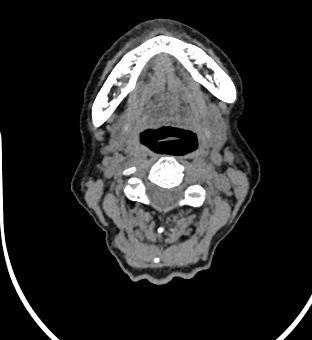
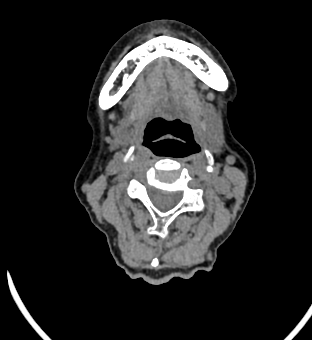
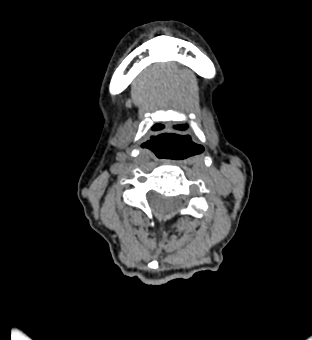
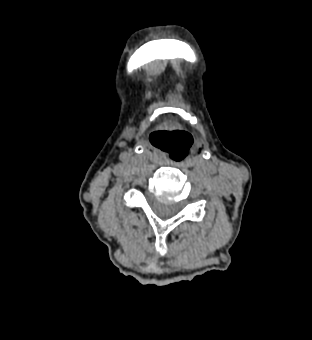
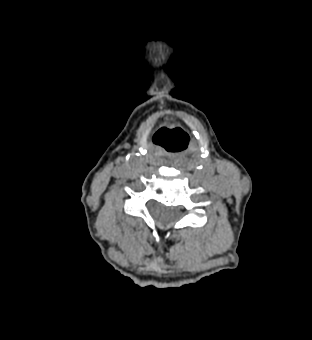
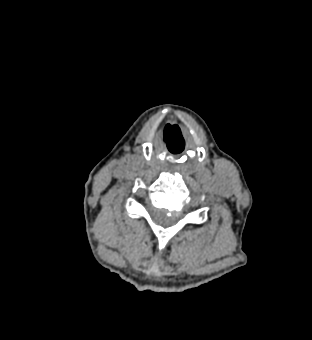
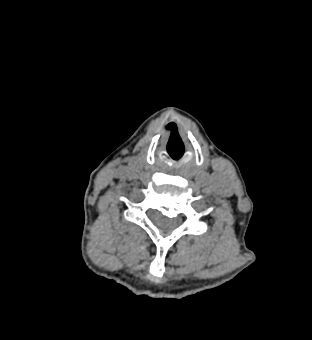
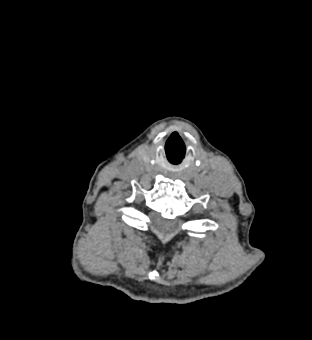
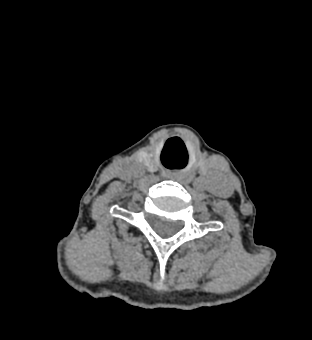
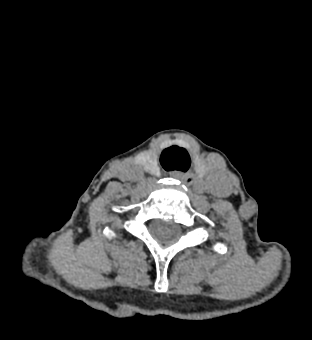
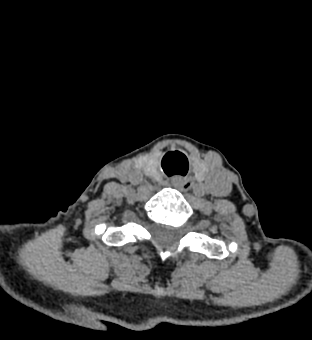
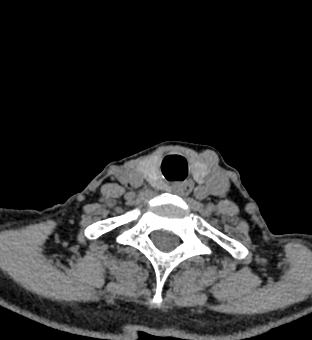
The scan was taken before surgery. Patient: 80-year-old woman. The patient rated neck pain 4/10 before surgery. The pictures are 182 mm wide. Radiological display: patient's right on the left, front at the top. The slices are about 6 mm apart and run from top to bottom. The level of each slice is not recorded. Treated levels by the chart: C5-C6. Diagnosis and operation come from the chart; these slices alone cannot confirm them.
- Axial CT of the cervical spine.
- Diagnosis: cervical spondylosis.
- The patient went on to anterior cervical discectomy and fusion.